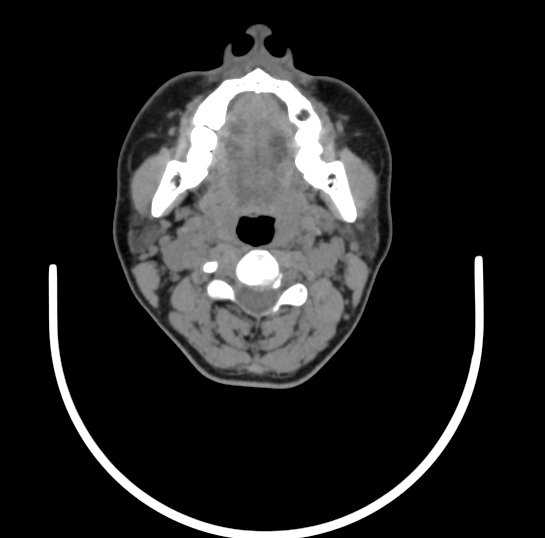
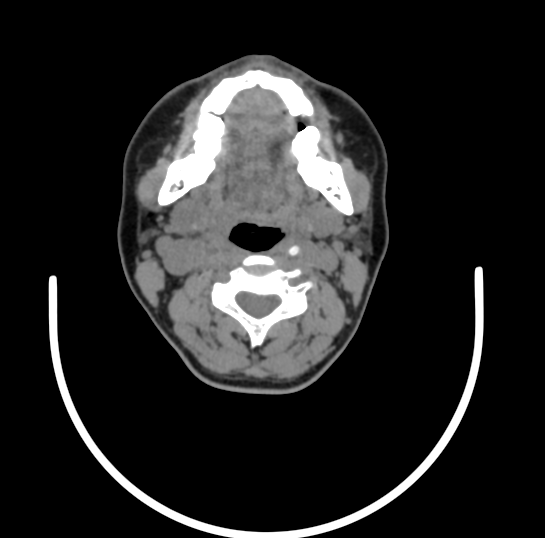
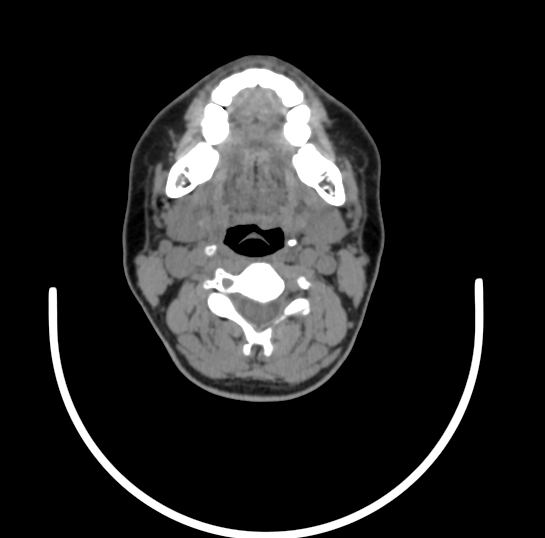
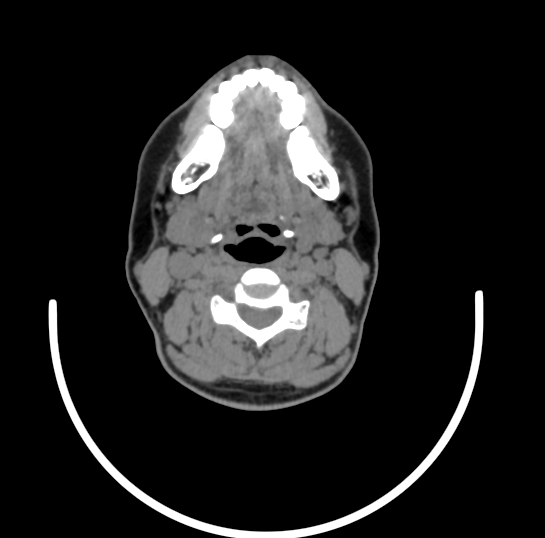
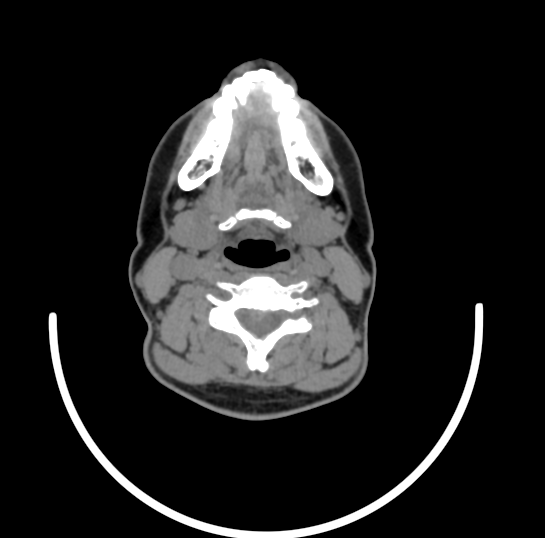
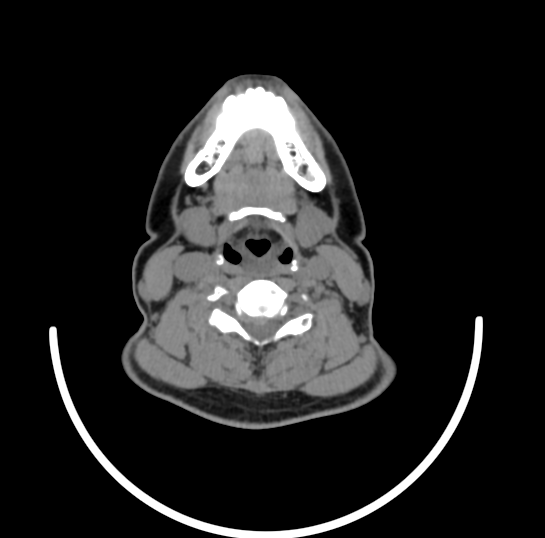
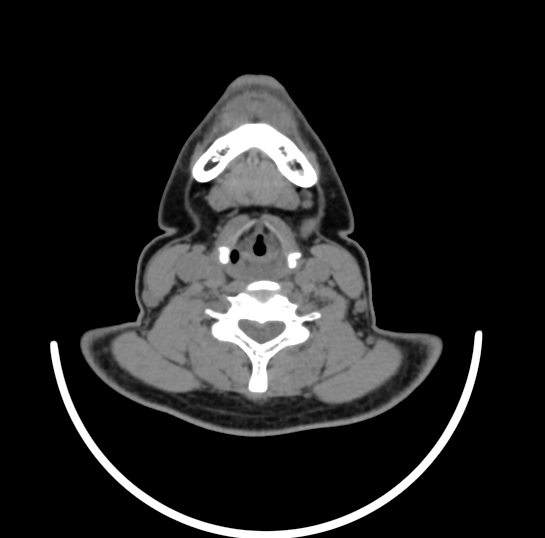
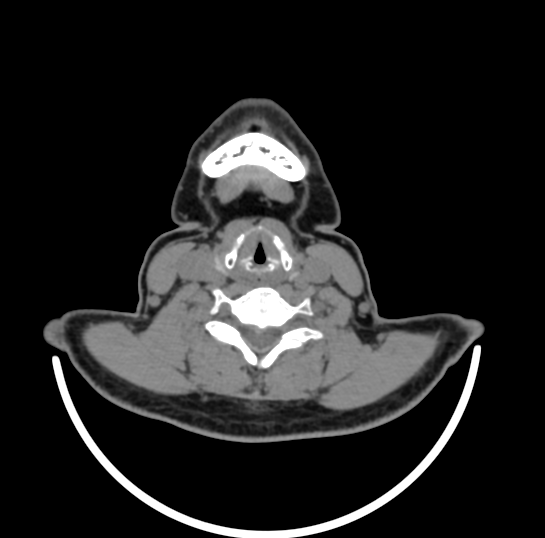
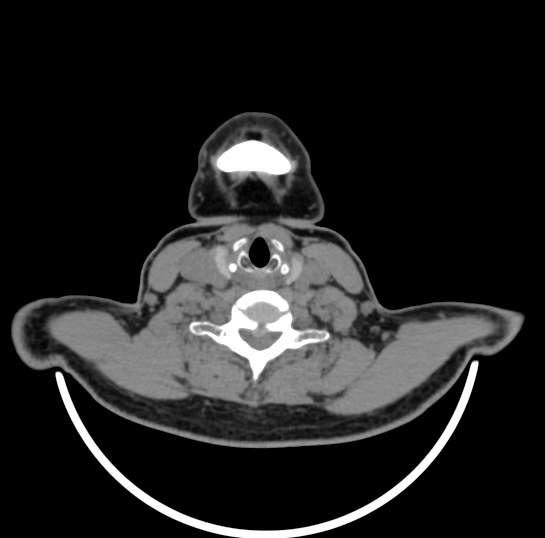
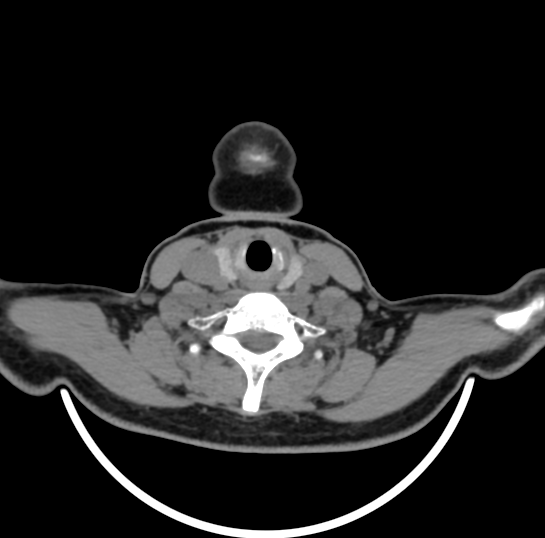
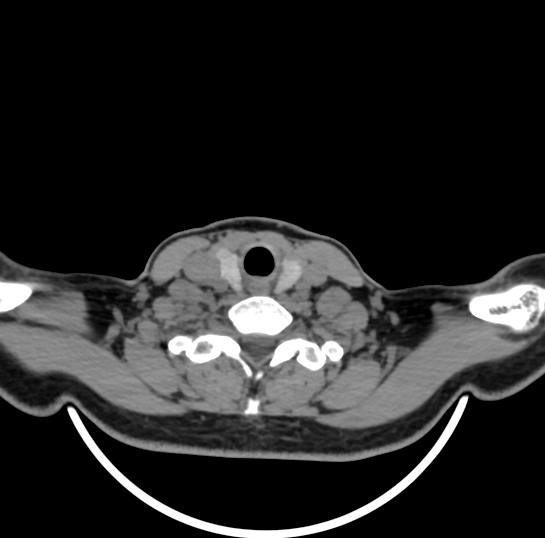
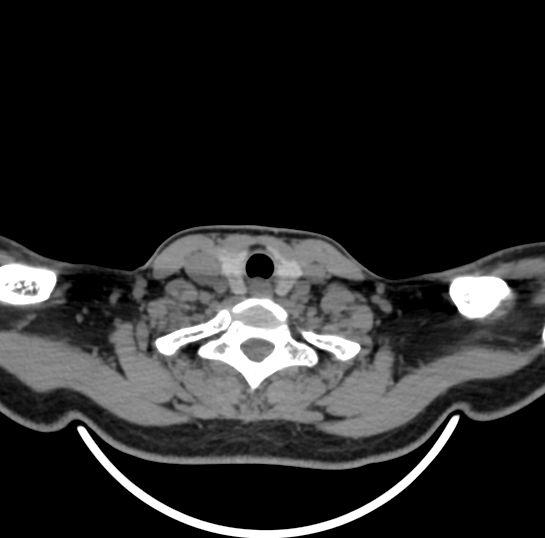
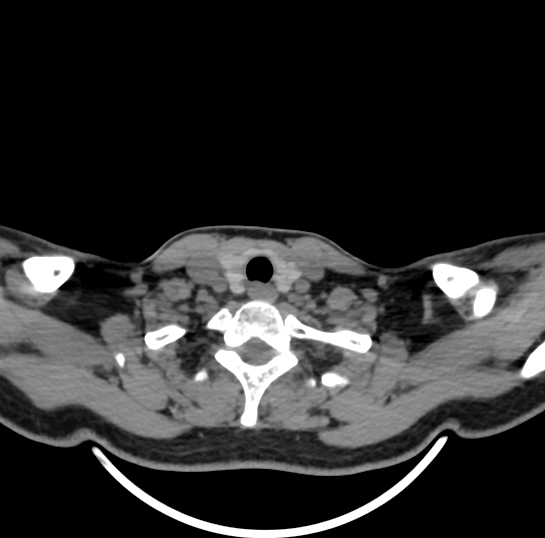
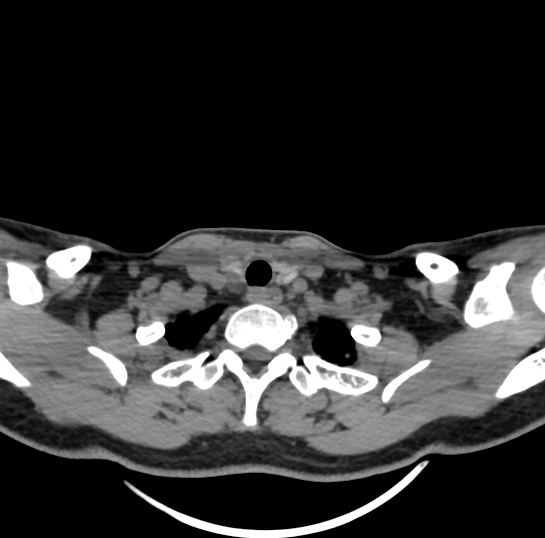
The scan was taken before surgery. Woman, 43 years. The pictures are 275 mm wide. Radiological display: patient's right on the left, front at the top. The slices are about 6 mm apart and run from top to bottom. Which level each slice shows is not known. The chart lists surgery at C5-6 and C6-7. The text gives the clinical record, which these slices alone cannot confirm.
Study: This is an axial CT in a soft-tissue window of the neck.
The patient has symptomatic cervical spondylosis.